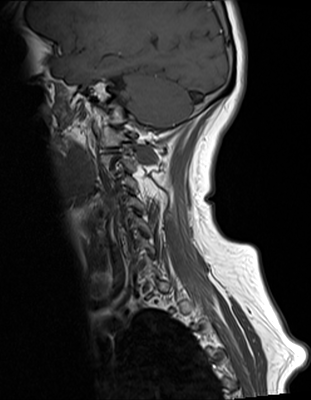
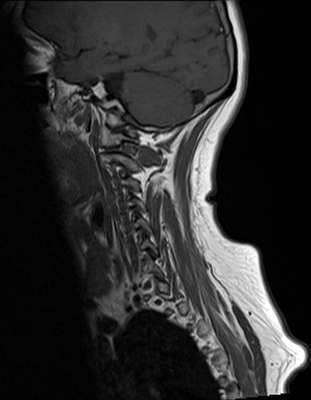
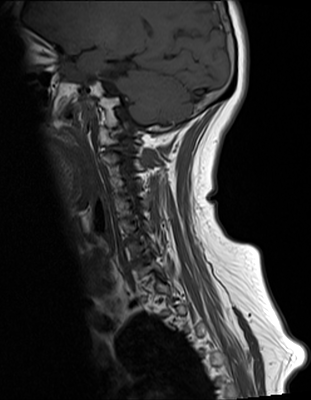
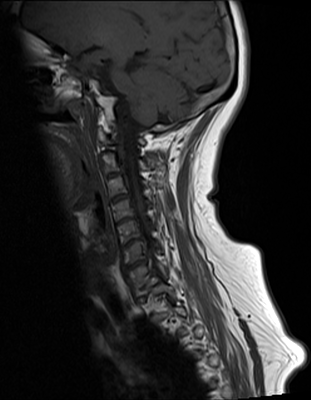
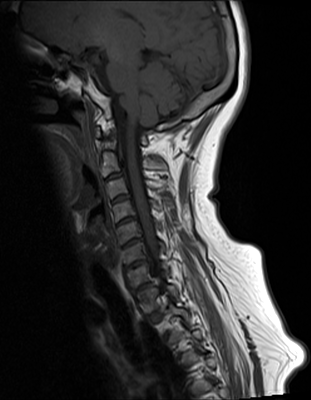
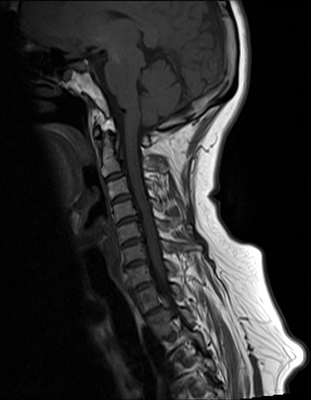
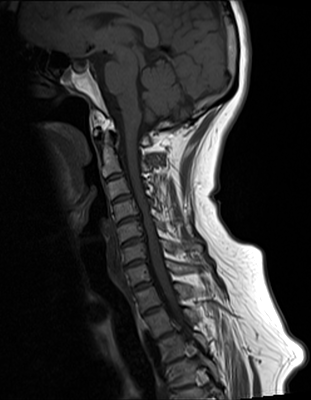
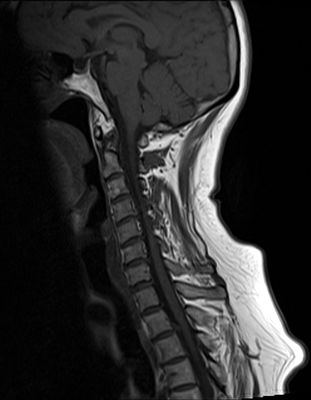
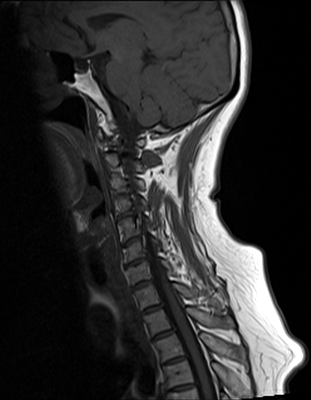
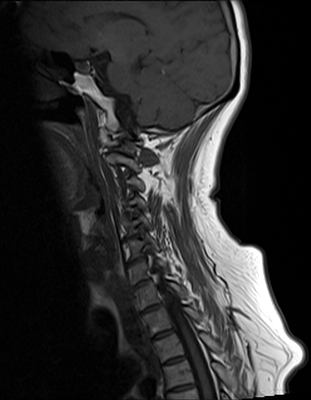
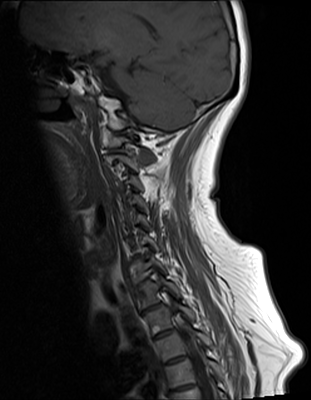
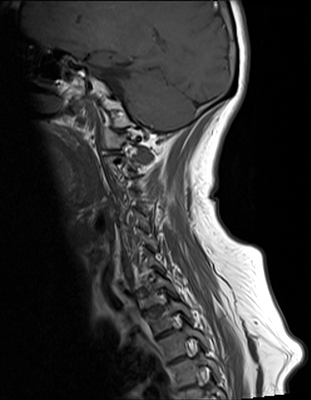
Images 1 to 12: sagittal T1-weighted MRI.
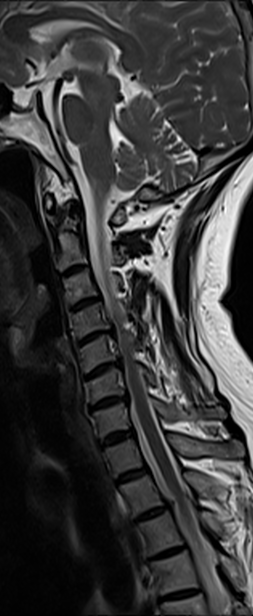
Image 13: T2-weighted MRI in the sagittal plane.
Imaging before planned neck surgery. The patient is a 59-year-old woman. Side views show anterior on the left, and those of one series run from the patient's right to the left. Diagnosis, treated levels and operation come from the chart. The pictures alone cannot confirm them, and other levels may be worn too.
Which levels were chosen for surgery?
C4-5 and C5-6.
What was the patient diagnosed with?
Spondylosis of the cervical spine.
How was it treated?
Treatment: anterior discectomy and fusion, C4-5 and C5-6.